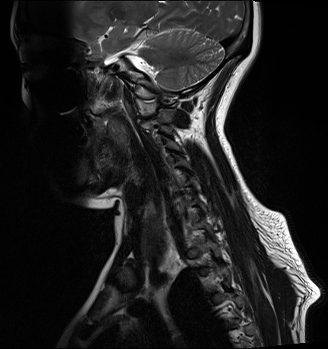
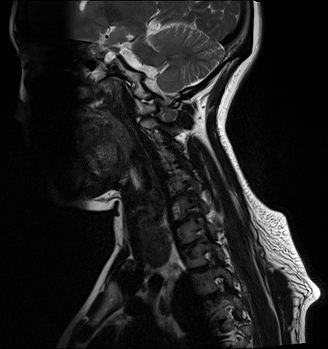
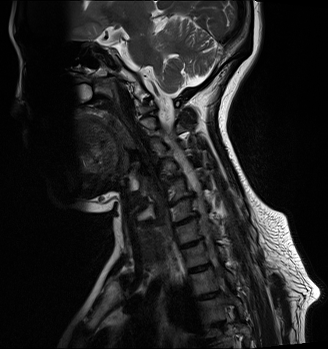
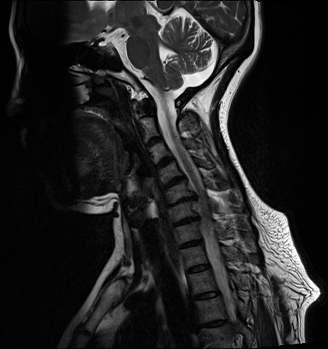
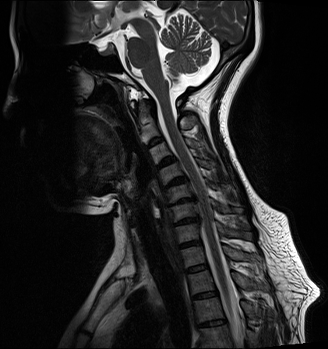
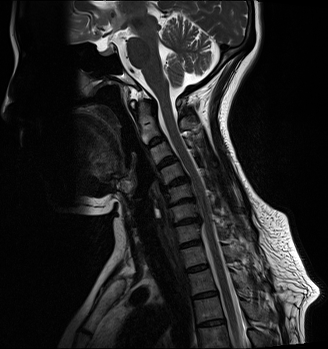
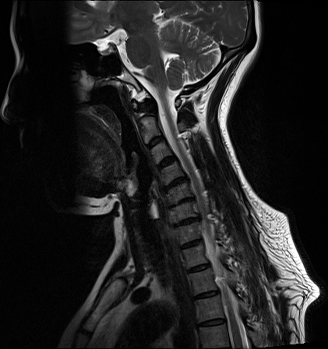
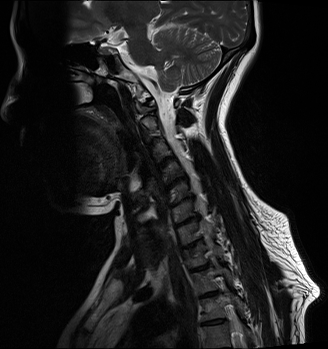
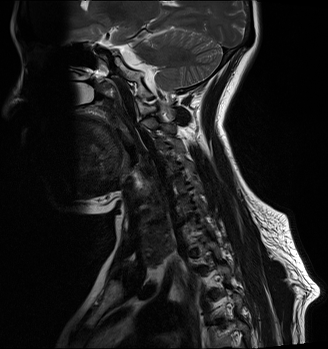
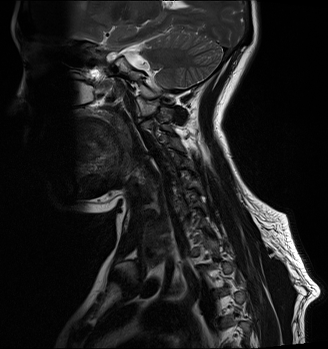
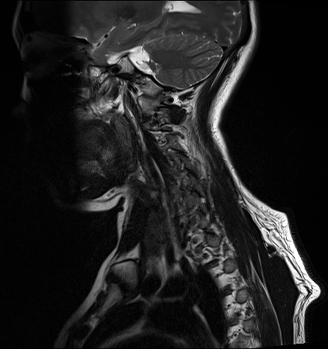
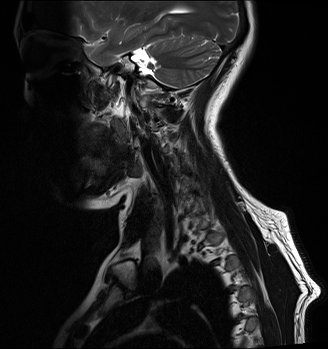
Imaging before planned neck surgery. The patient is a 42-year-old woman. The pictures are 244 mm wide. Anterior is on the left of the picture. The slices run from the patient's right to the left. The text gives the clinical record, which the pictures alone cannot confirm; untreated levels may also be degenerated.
Study: This is a T2-weighted MRI in the sagittal plane of the neck.
The patient has spondylosis of the cervical spine. One disc level was treated: C5/C6.